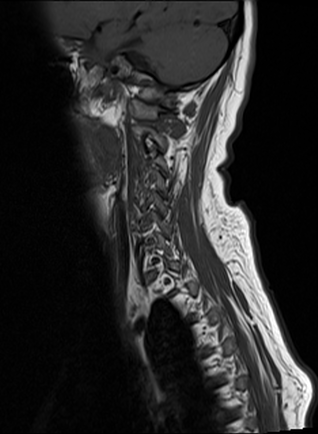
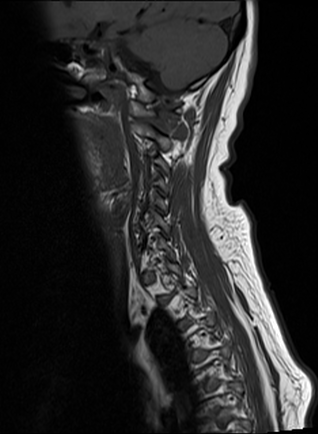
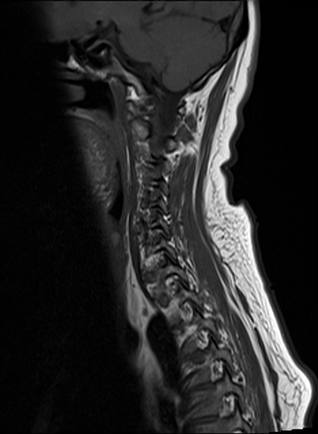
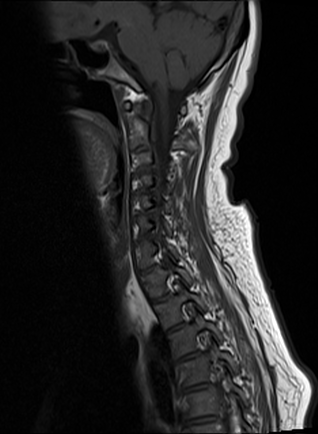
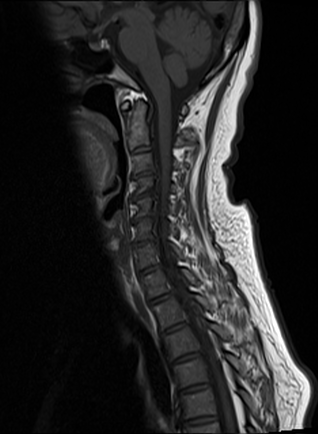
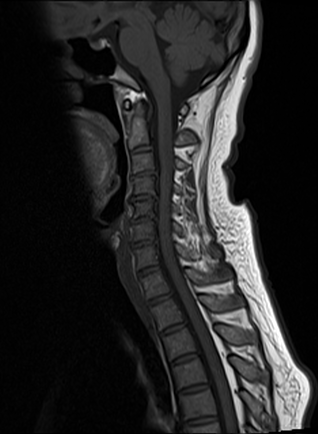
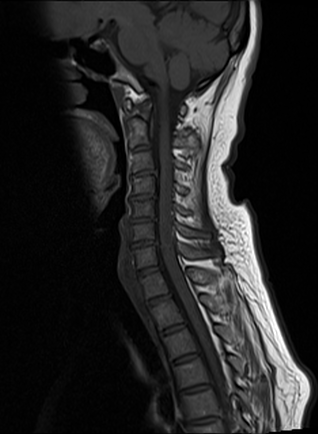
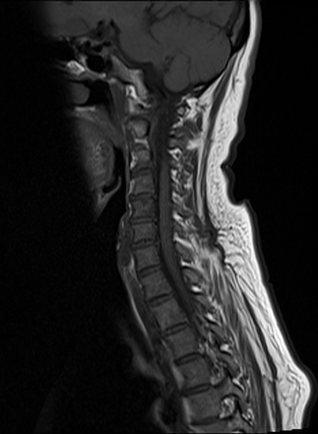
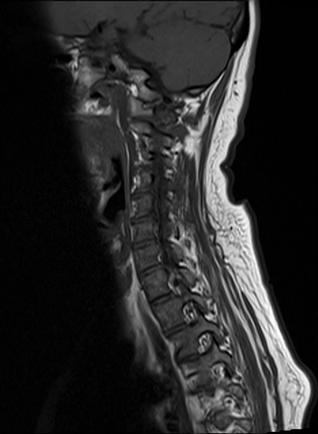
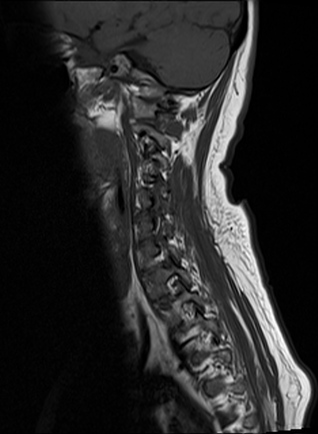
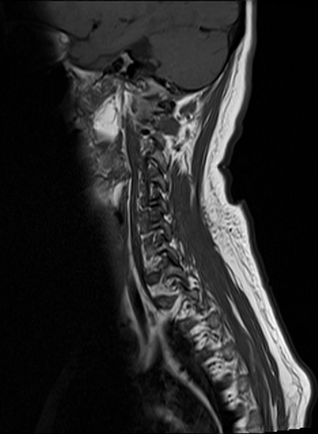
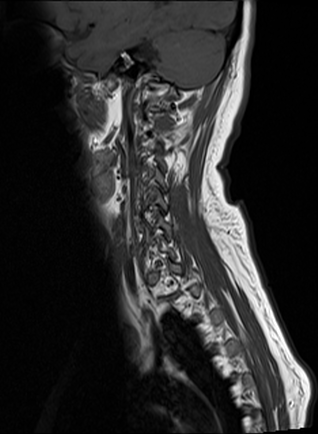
Images 1 to 12: sagittal T1-weighted MRI.
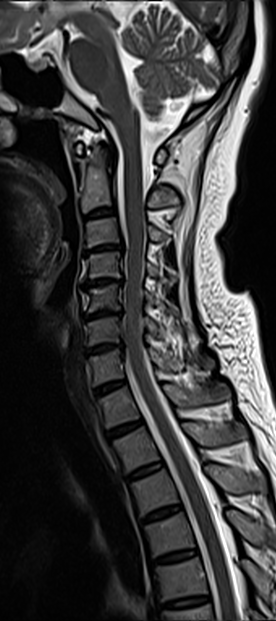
Image 13: sagittal T2-weighted MRI.
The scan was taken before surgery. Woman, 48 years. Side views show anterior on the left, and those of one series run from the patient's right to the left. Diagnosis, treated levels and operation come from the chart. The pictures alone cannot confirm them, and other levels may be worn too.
Diagnosis: symptomatic cervical spondylosis. The levels chosen for surgery are C4/C5 and C5/C6.